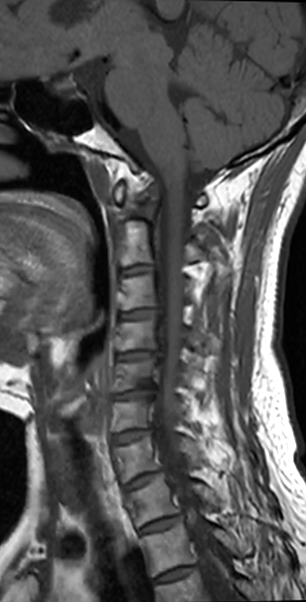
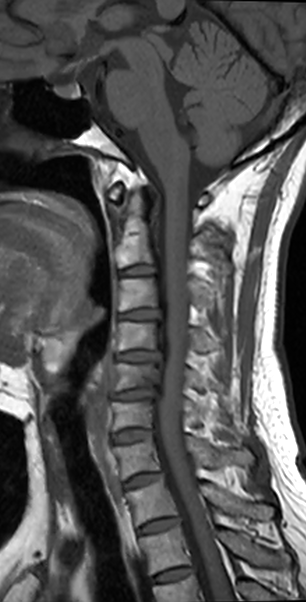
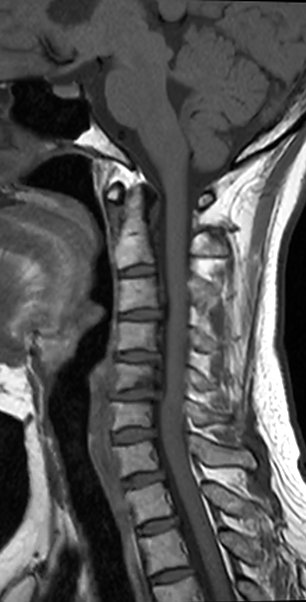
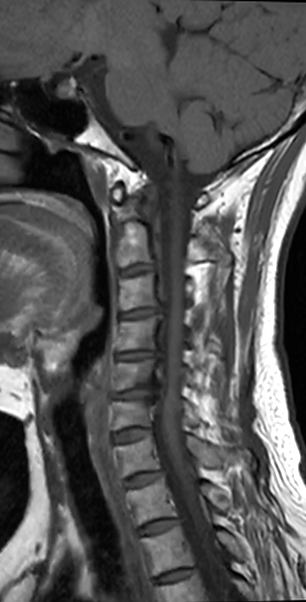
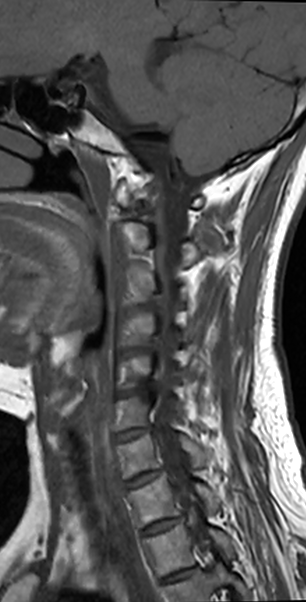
Images 1 to 5: sagittal T1 MRI.
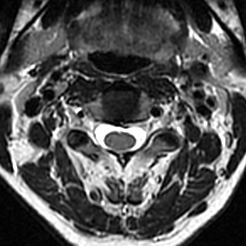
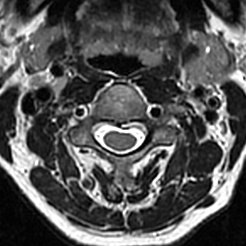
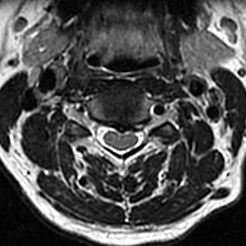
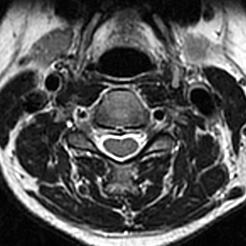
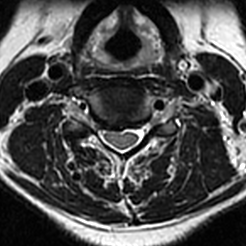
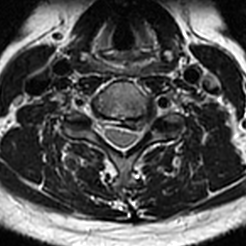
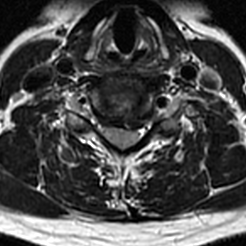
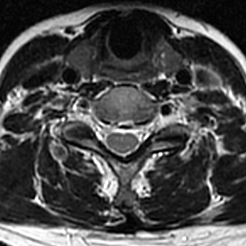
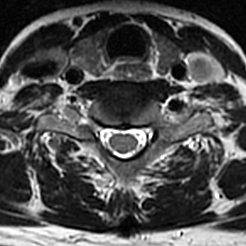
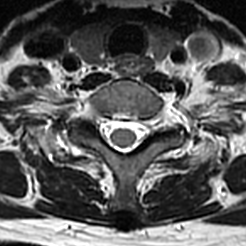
Images 6 to 15: transverse T2 MRI.
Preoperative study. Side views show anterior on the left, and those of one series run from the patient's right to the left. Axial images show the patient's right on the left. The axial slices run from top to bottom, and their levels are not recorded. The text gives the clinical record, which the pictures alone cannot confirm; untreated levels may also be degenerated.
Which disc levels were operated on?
C3/C4, C4/C5 and C5/C6.
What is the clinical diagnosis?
Spondylosis of the cervical spine.
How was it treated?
Treatment: ACDF, C3/C4, C4/C5 and C5/C6.